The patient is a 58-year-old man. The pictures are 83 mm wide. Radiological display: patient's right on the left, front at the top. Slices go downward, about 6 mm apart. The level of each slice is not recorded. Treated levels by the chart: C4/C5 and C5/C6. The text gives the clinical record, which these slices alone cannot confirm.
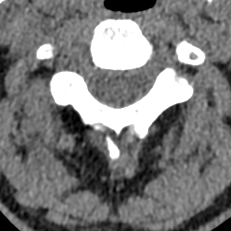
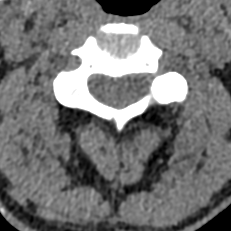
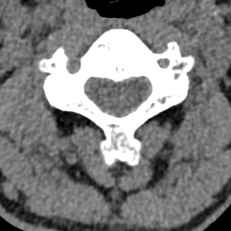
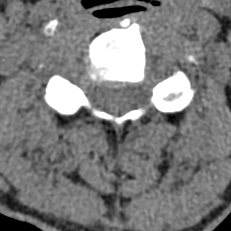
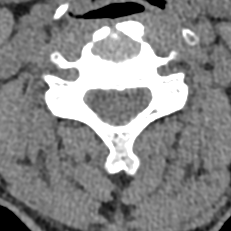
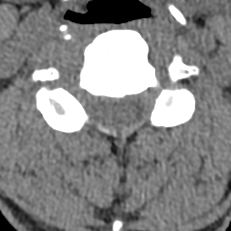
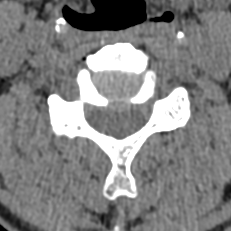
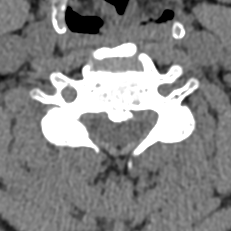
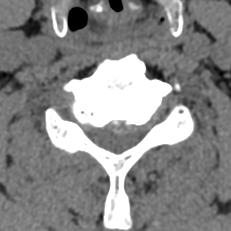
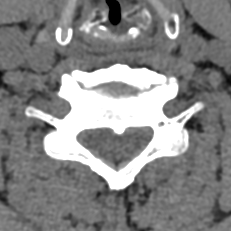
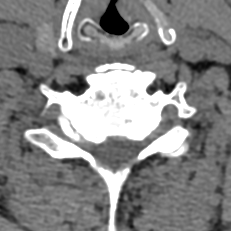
- Axial CT in a soft-tissue window of the cervical spine.
- Diagnosis: cervical spondylosis.
- Treatment: ACCF.